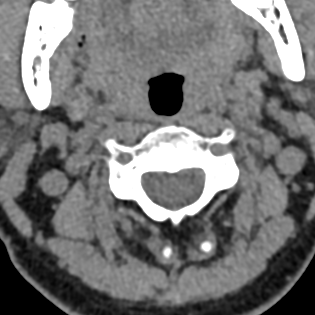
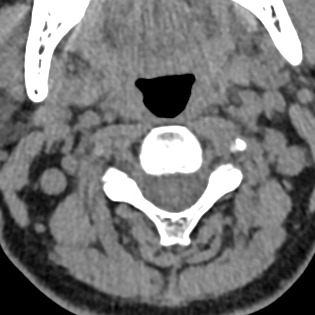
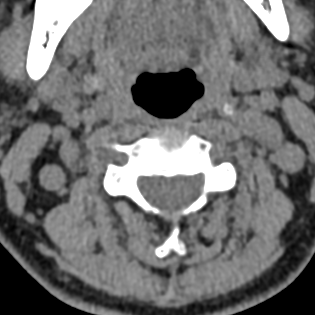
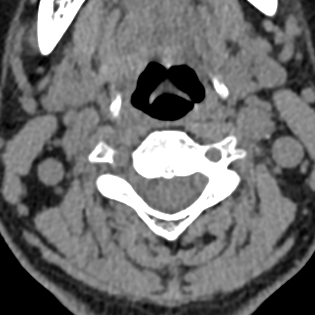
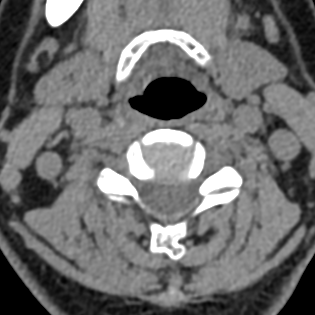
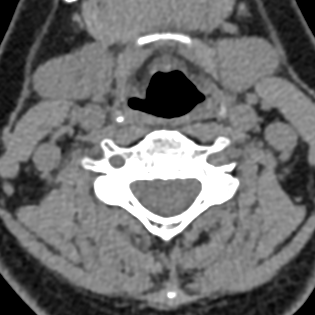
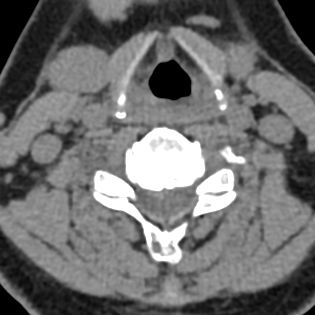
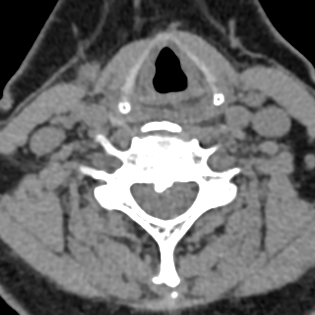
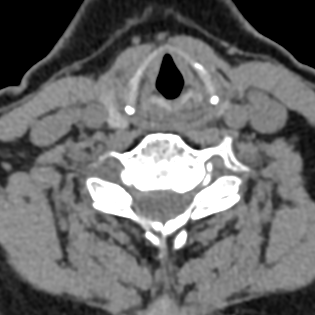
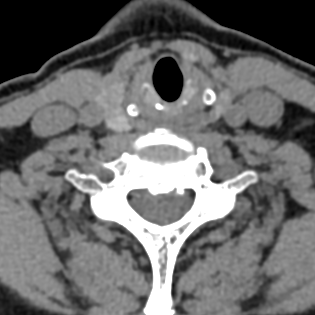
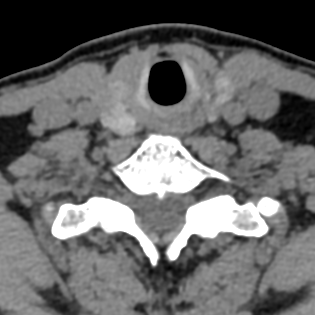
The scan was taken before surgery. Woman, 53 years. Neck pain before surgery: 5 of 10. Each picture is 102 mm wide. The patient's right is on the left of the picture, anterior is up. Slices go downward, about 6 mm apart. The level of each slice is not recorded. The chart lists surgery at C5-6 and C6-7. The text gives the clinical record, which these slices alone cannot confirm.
- Cervical spine, axial CT.
- The patient has spondylosis of the cervical spine.
- Treatment: anterior cervical discectomy and fusion (ACDF).